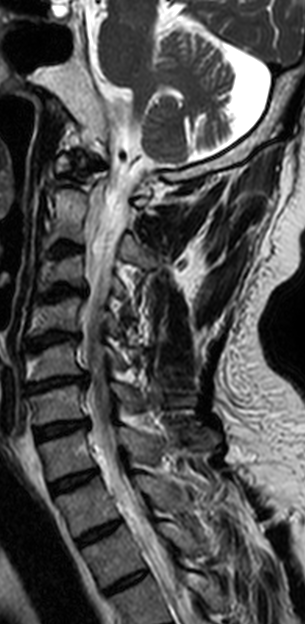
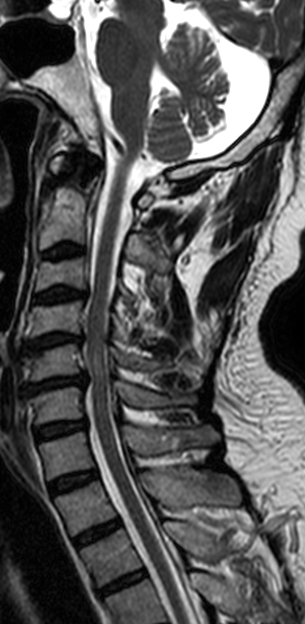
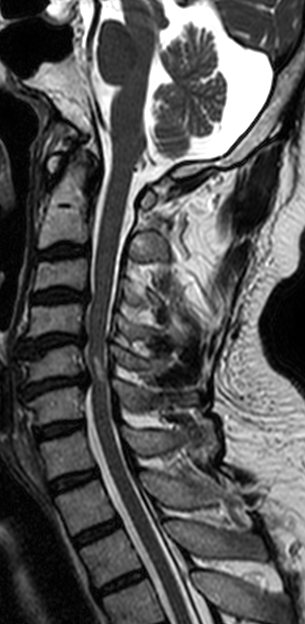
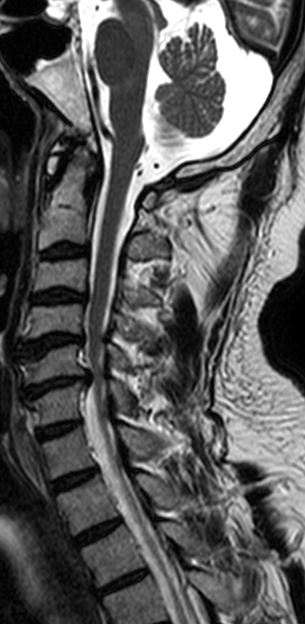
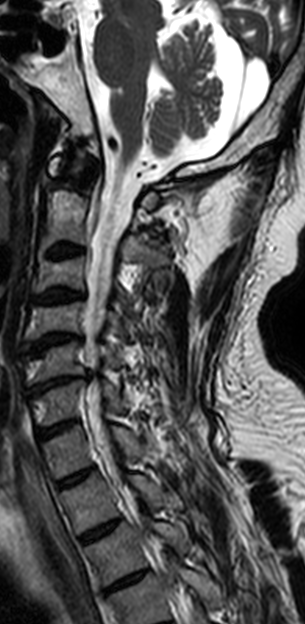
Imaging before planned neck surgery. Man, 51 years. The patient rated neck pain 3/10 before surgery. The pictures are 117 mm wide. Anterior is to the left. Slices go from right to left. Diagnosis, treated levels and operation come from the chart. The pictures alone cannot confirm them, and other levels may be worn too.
Study: Cervical spine, sagittal T2 MRI.
The clinical diagnosis was symptomatic cervical spondylosis. The treated level is C5-6.